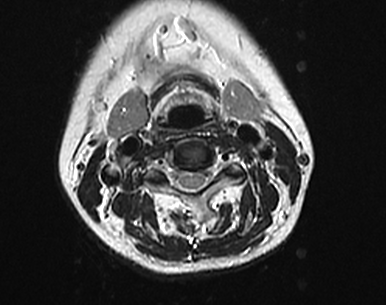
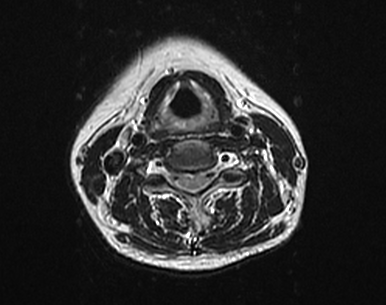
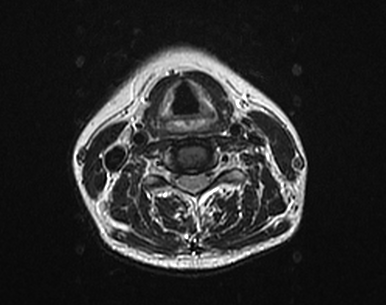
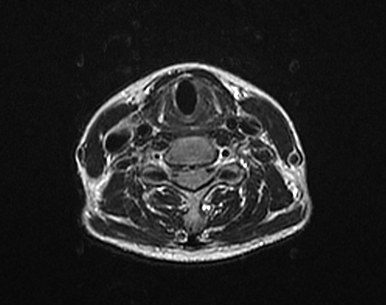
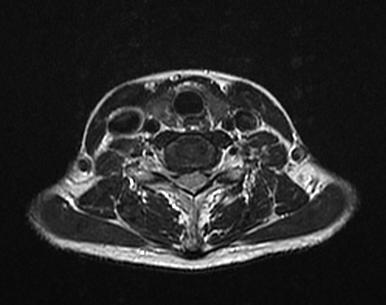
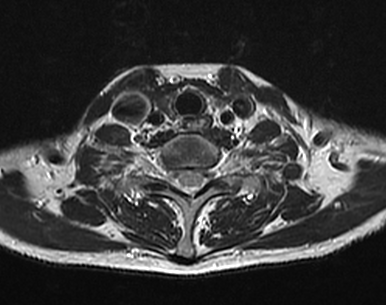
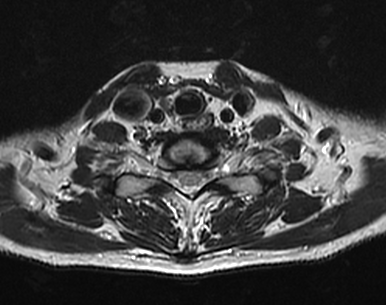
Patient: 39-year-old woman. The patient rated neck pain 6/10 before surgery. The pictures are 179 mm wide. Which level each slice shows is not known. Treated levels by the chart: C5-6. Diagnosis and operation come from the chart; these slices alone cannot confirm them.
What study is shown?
Axial T2-weighted MRI of the cervical spine.
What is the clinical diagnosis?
Cervical spondylosis.
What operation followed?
Surgery was anterior cervical discectomy and fusion.